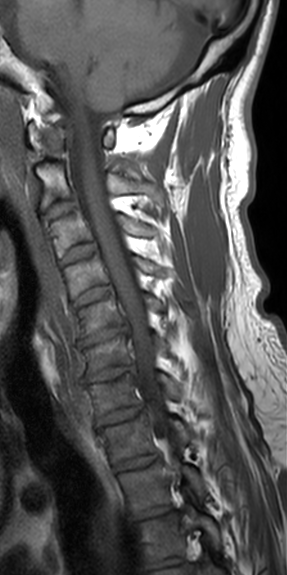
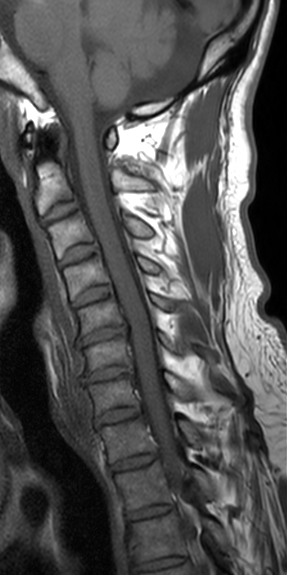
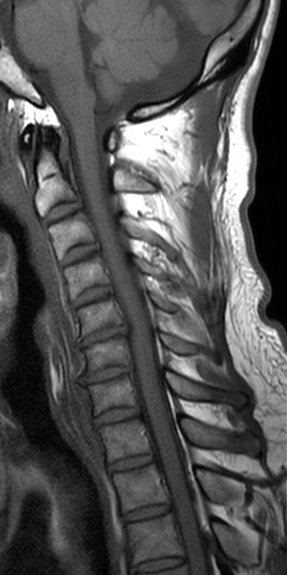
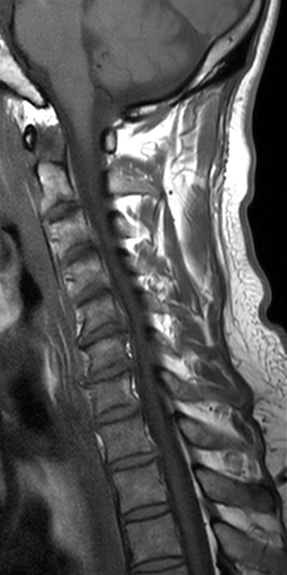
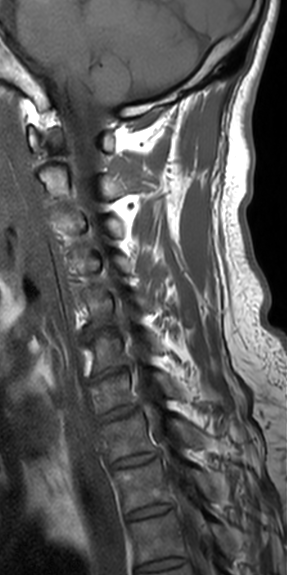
Images 1 to 5: T1-weighted MRI in the sagittal plane.
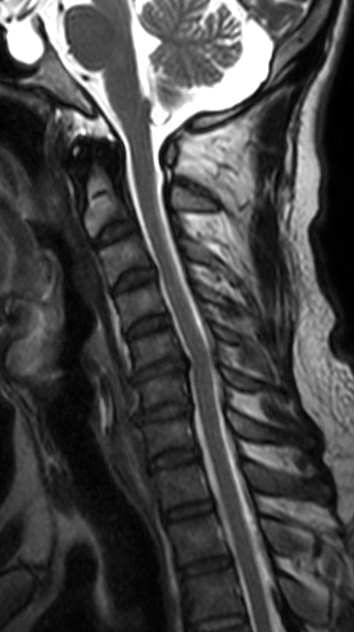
Image 6: T2-weighted MRI in the sagittal plane.
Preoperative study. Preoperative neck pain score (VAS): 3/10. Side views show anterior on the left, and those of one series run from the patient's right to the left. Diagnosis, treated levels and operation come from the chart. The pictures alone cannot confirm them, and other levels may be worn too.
{"study": "cervical spine", "clinical_diagnosis": "spondylosis of the cervical spine", "levels": ["C5-6", "C6-7"], "operation": "anterior cervical discectomy and fusion (ACDF)"}